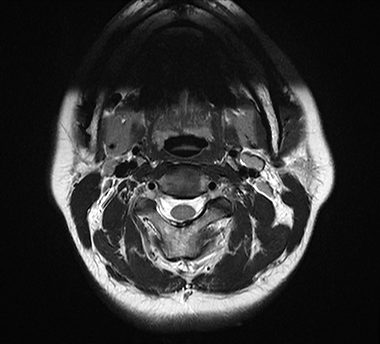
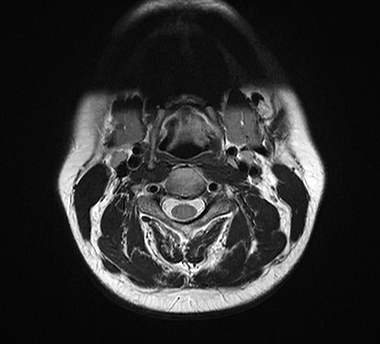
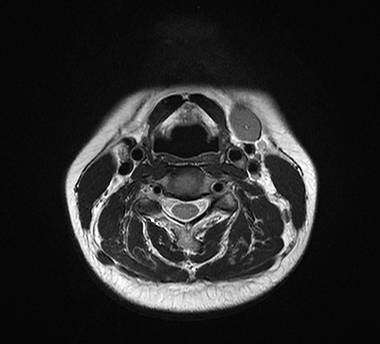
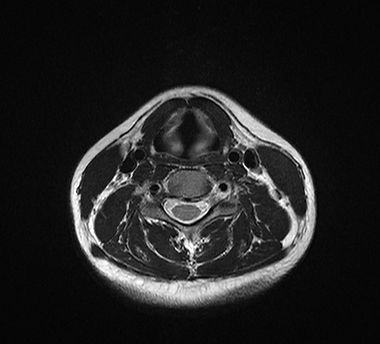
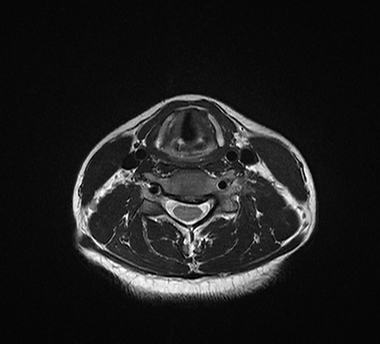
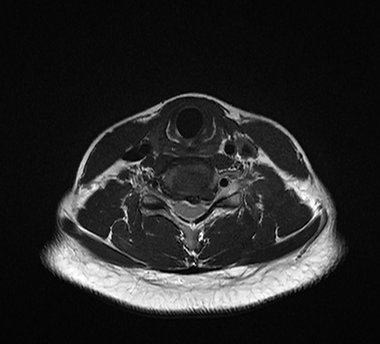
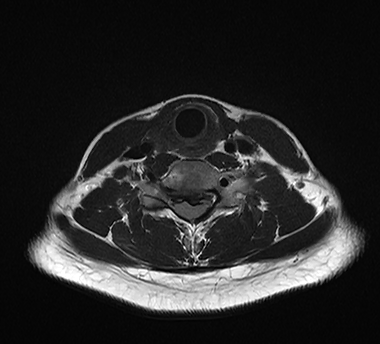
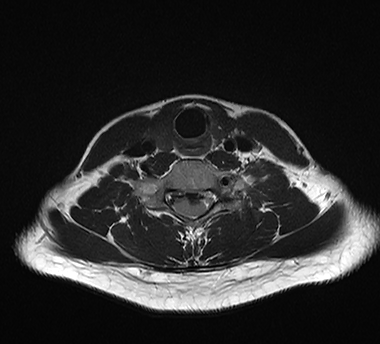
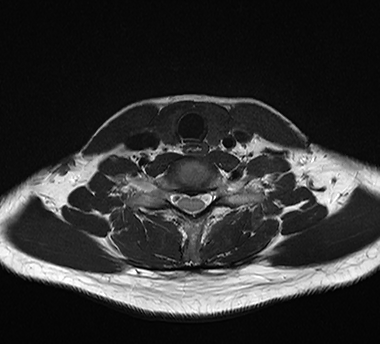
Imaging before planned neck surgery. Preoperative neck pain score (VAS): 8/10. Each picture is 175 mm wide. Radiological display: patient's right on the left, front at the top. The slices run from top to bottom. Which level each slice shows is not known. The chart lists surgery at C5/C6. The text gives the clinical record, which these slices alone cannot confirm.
Study: Axial T2-weighted MRI of the cervical spine.
Clinical diagnosis: cervical spondylosis. Surgery was ACDF.